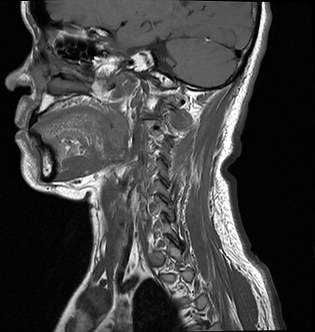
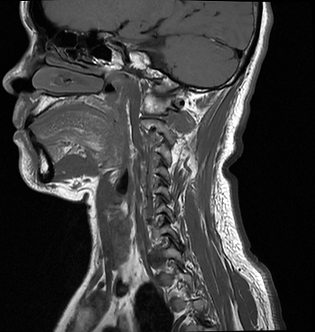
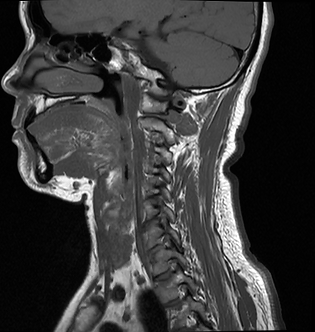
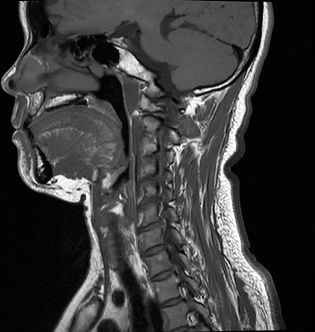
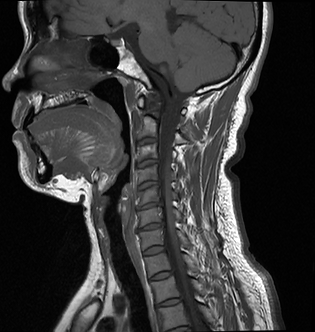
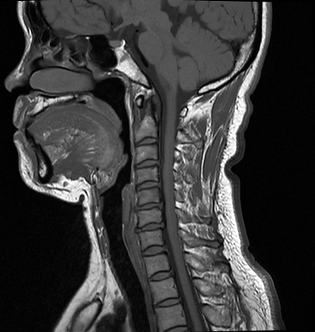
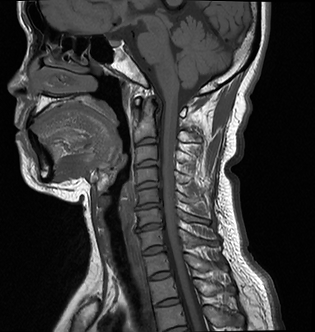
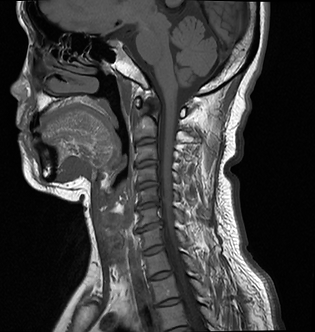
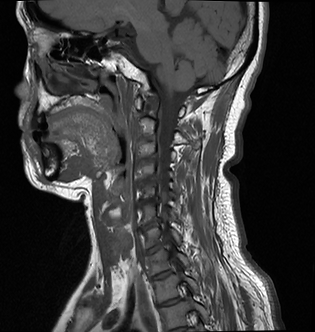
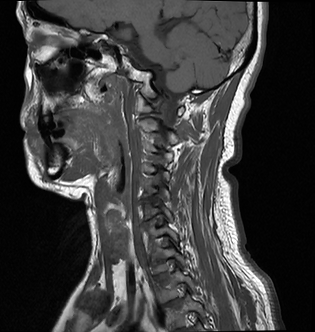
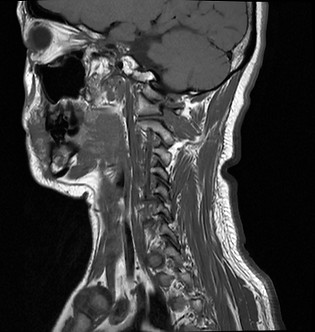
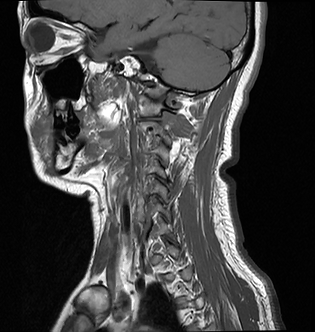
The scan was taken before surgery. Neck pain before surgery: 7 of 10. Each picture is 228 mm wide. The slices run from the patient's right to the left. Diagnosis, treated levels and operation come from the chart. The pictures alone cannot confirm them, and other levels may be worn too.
{"study": "T1-weighted MRI in the sagittal plane", "clinical_diagnosis": "spondylosis of the cervical spine", "levels": ["C4-5", "C5-6", "C6-7"], "operation": "anterior cervical discectomy and fusion"}